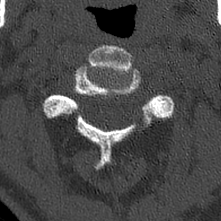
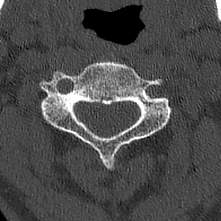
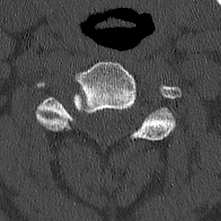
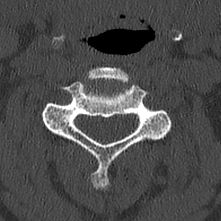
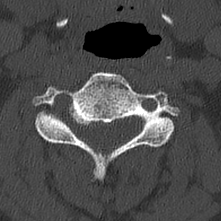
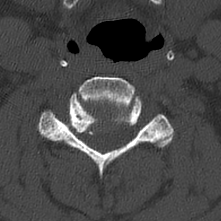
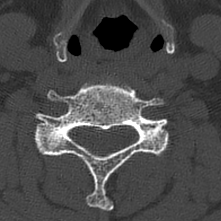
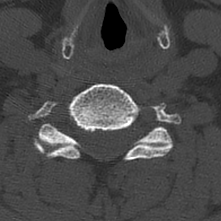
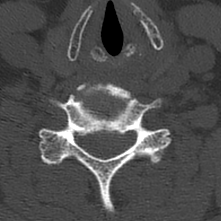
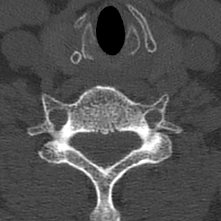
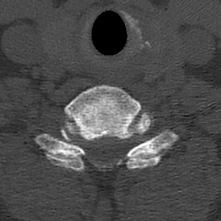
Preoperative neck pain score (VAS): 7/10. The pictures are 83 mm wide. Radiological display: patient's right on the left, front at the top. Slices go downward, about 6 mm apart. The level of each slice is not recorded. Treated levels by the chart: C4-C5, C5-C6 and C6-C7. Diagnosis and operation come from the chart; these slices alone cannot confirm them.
{"study": "axial CT in a bone window", "clinical_diagnosis": "symptomatic cervical spondylosis", "operation": "anterior discectomy and fusion"}